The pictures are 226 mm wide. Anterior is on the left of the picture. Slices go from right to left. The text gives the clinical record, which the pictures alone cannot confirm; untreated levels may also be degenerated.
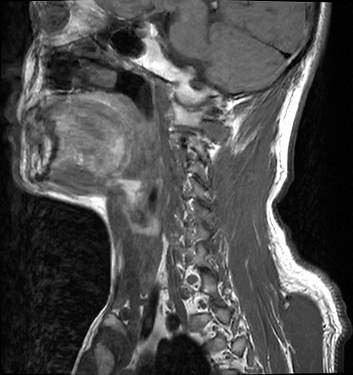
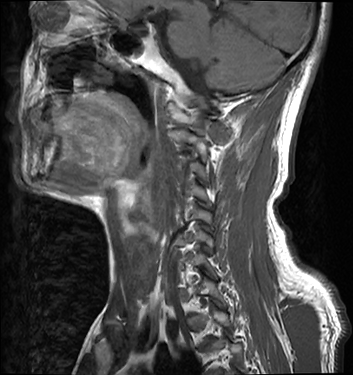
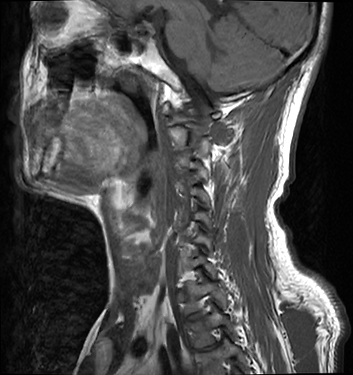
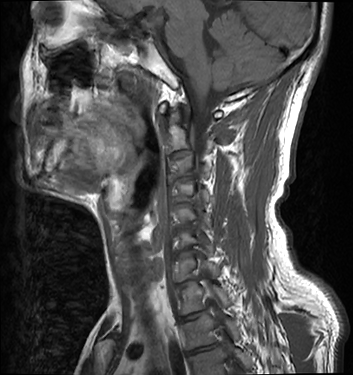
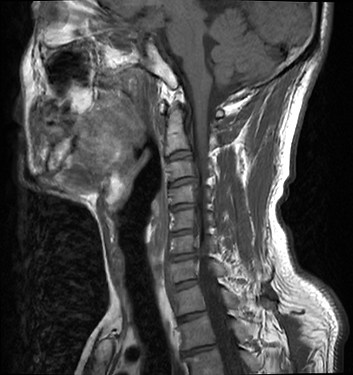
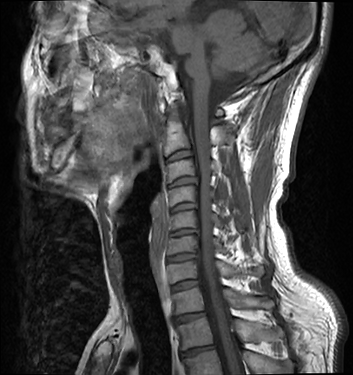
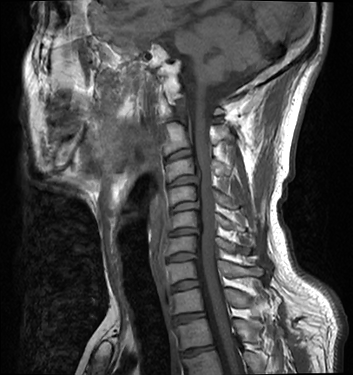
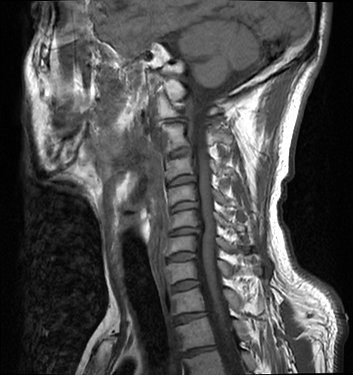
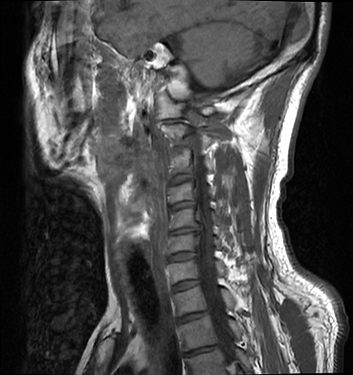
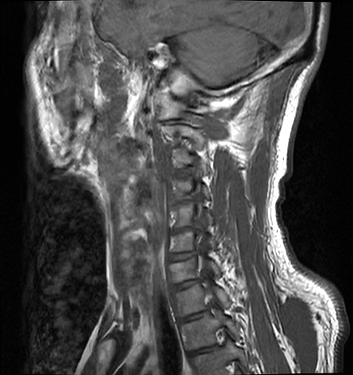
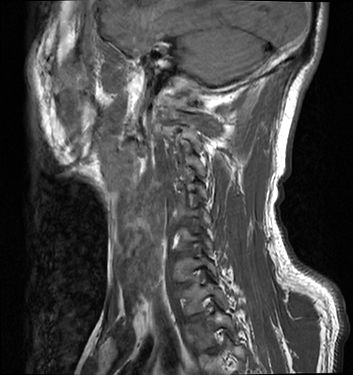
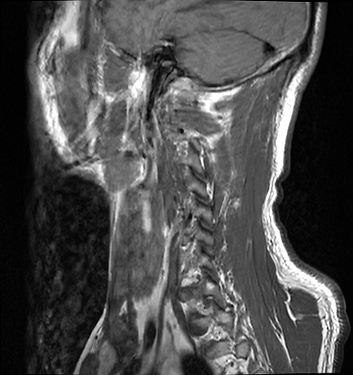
- This is a T1-weighted MRI in the sagittal plane of the neck.
- Diagnosis: cervical spondylosis.
- The treated level is C5-6.